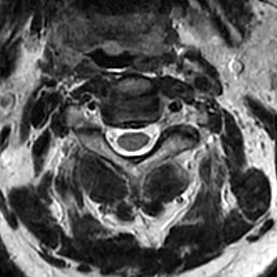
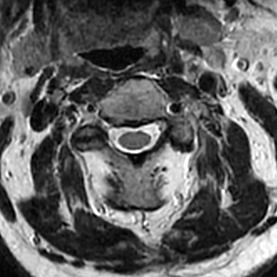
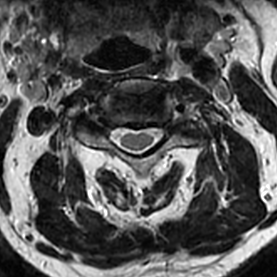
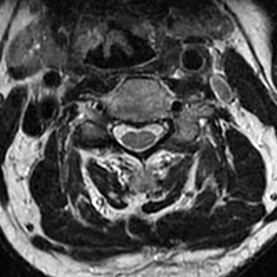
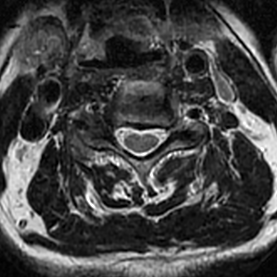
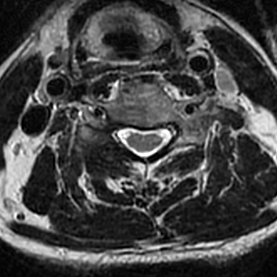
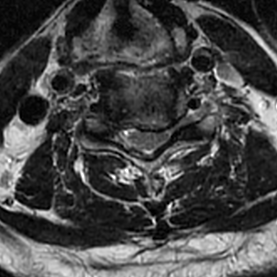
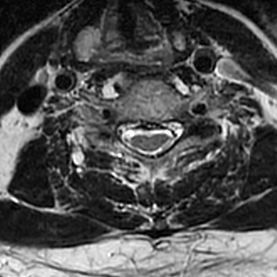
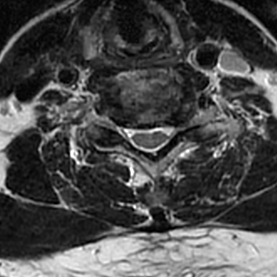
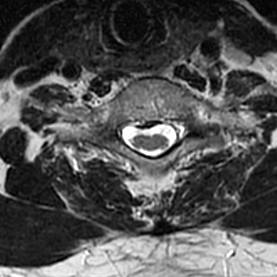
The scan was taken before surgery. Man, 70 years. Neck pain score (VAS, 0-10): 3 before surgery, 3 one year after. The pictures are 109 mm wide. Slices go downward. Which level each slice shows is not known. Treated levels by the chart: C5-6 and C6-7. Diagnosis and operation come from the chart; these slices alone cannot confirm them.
This is an axial T2-weighted MRI of the neck. The clinical diagnosis was cervical spondylosis.